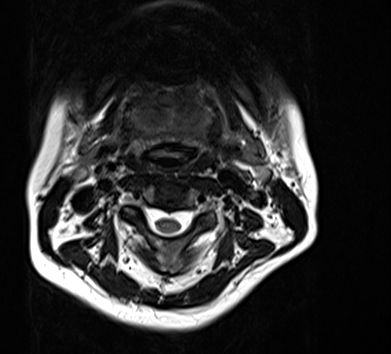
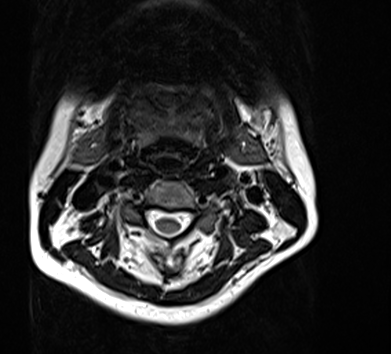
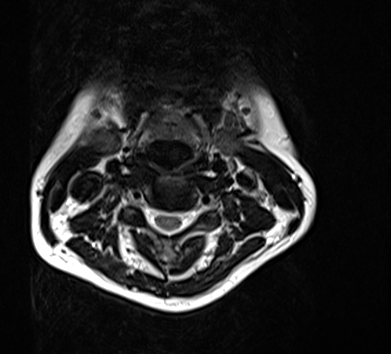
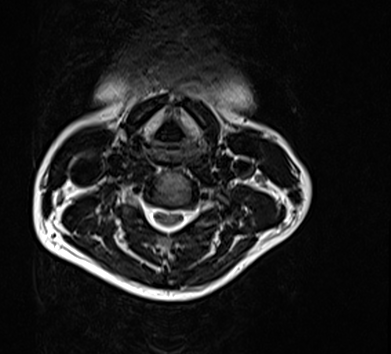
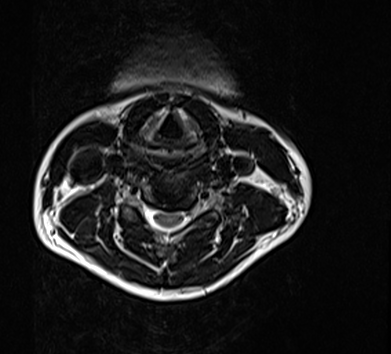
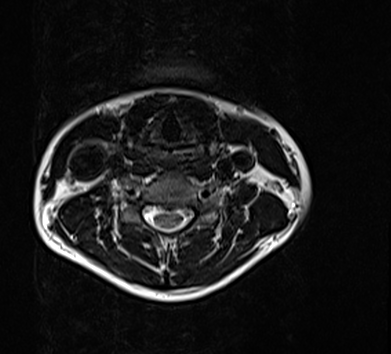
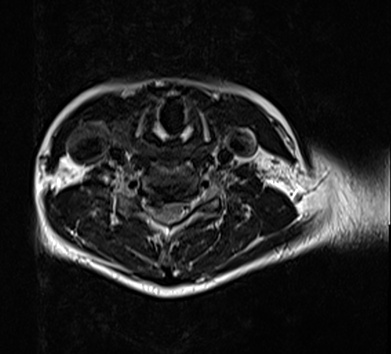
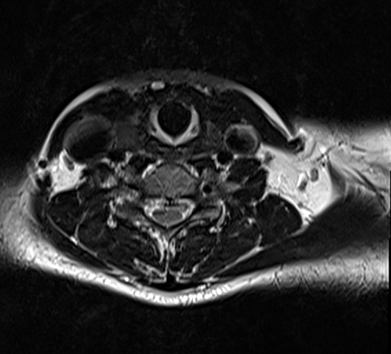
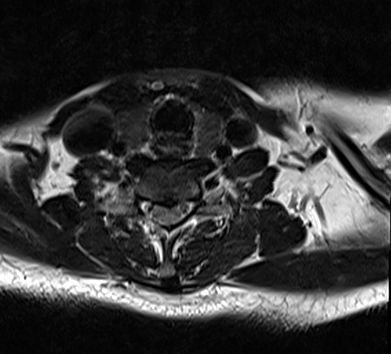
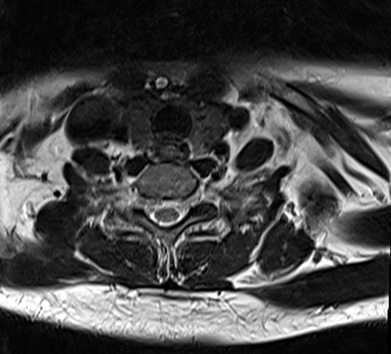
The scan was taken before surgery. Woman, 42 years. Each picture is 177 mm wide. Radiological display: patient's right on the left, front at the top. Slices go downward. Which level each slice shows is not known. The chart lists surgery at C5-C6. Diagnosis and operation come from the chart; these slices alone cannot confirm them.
Axial T2-weighted MRI of the cervical spine. The patient has cervical spondylosis.